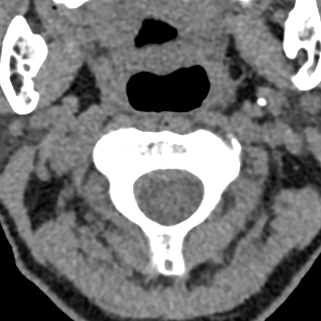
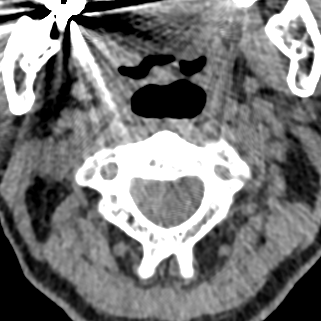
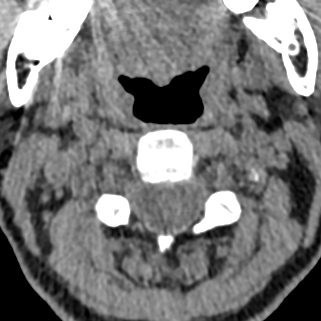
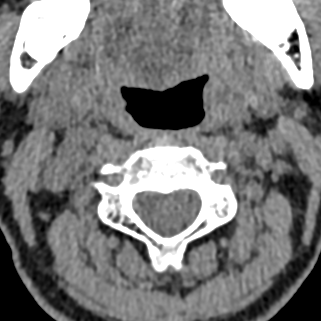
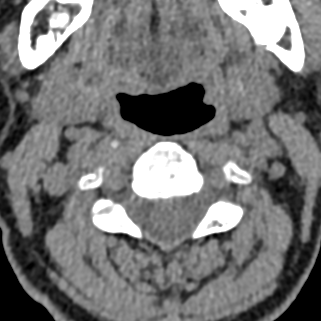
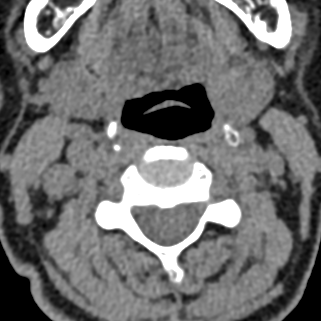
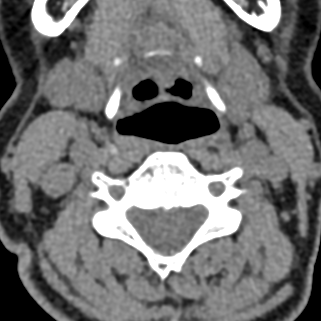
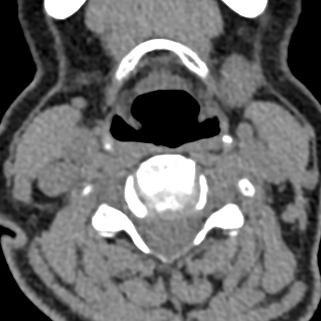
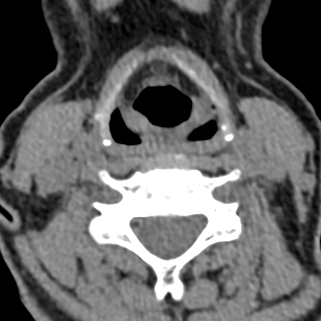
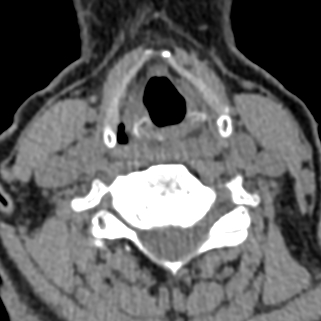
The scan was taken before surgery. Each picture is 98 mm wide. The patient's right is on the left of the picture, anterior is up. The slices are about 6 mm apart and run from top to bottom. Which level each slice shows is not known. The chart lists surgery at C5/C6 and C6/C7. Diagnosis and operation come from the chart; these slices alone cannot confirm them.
Study: This is an axial CT in a soft-tissue window of the neck.
The patient has symptomatic cervical spondylosis. Surgery was anterior discectomy and fusion.